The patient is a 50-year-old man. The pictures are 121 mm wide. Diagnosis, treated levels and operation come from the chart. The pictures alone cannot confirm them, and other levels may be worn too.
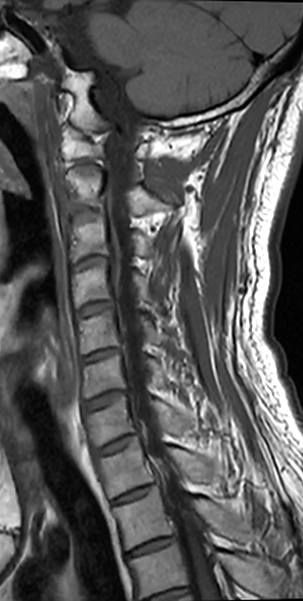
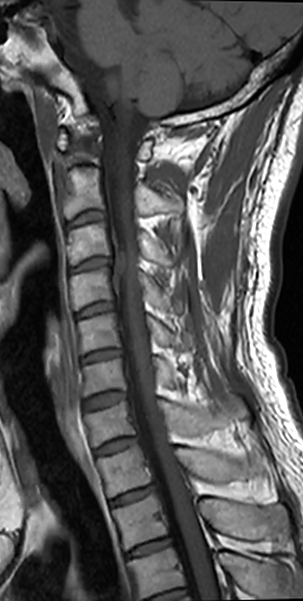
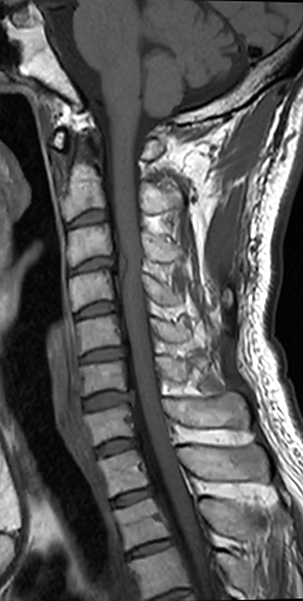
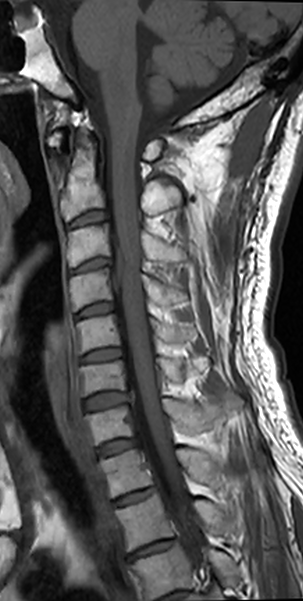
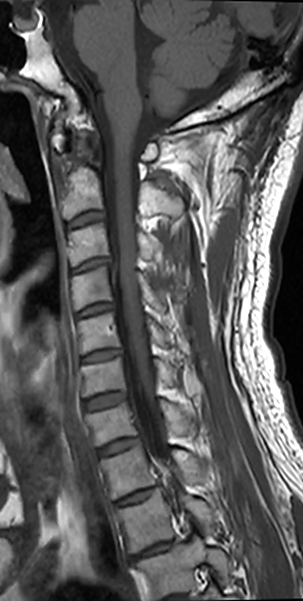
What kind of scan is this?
This is a sagittal T1-weighted MRI of the neck.
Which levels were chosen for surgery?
C3/C4.
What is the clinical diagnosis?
Spondylosis of the cervical spine.
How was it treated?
The patient went on to anterior cervical discectomy and fusion at C3/C4.